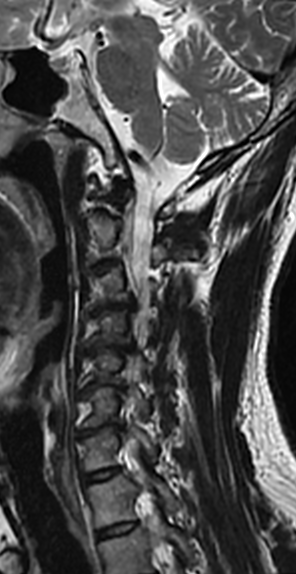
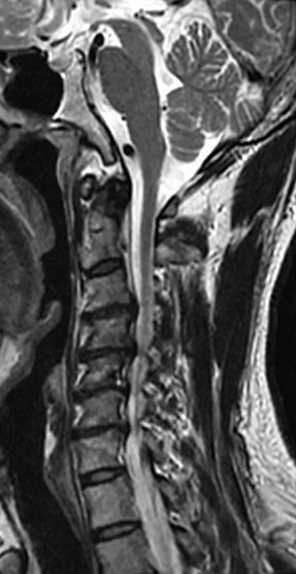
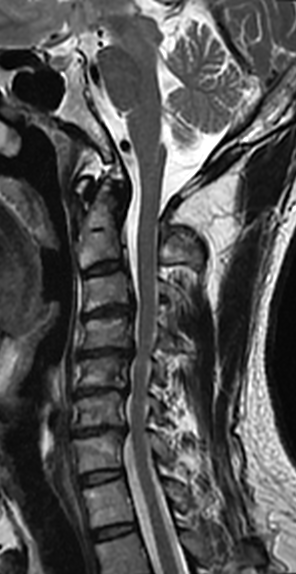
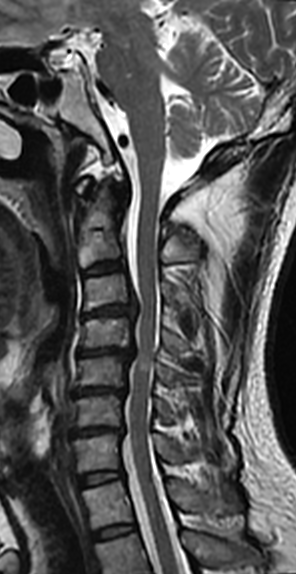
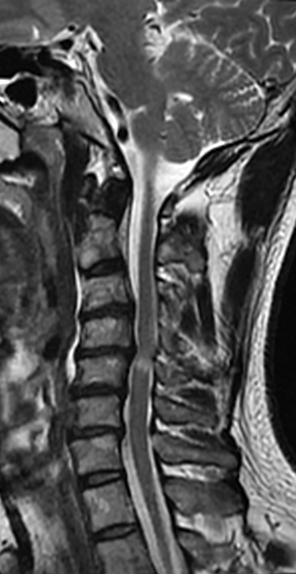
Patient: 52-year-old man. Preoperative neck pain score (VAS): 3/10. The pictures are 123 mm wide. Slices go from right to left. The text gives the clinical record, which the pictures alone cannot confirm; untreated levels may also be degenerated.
This is a sagittal T2-weighted MRI of the neck. Diagnosis: symptomatic cervical spondylosis. The level chosen for surgery is C4-5. Treatment: ACDF, C4-5.